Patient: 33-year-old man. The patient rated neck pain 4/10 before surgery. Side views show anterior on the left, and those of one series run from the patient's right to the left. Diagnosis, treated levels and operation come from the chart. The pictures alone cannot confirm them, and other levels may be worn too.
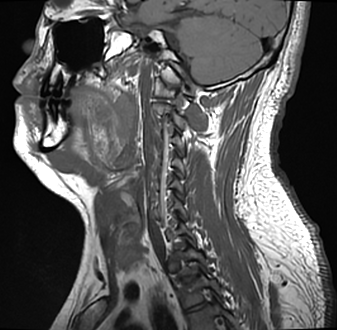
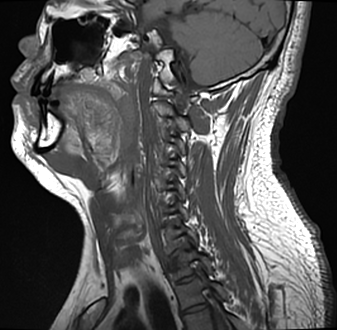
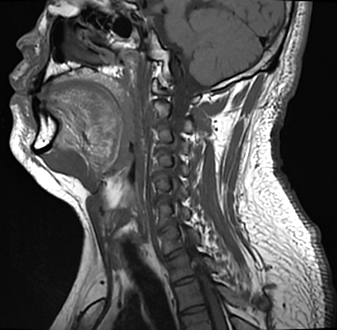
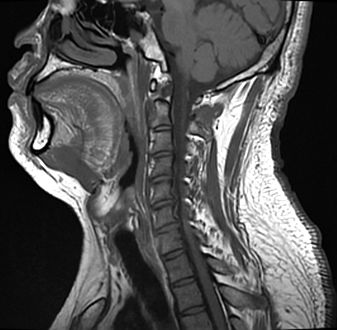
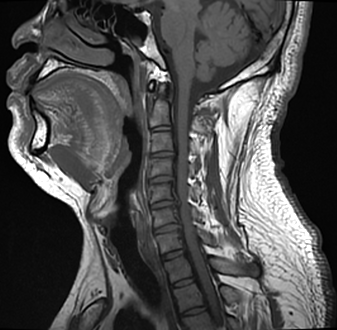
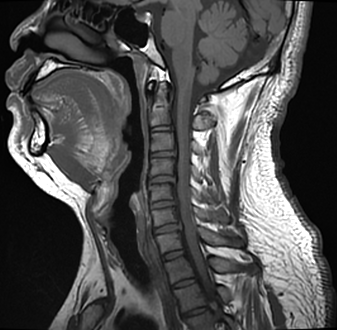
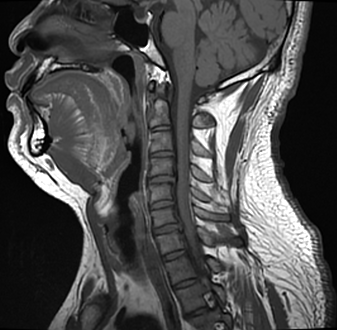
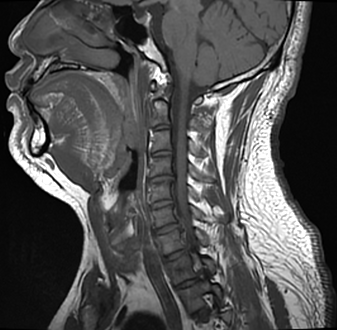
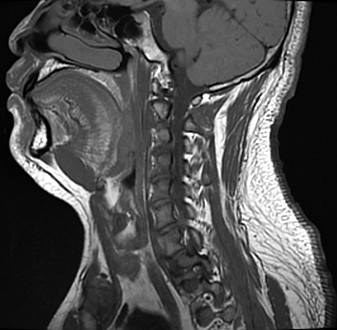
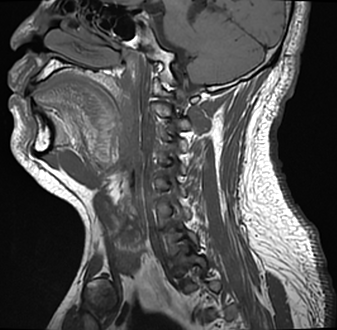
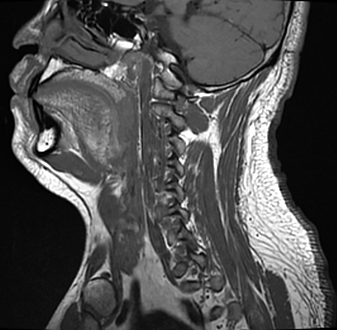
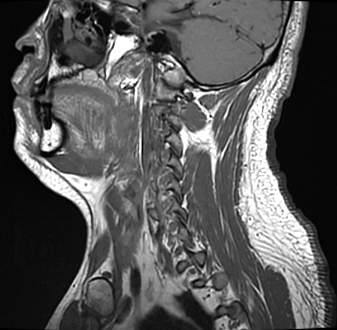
Images 1 to 12: T1-weighted MRI in the sagittal plane.
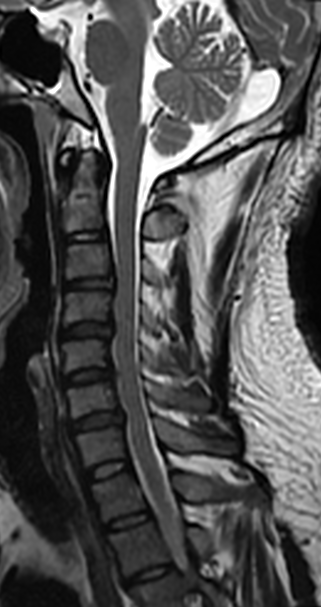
Image 13: sagittal T2-weighted MRI.
Diagnosis: symptomatic cervical spondylosis. The levels chosen for surgery are C5-6 and C6-7. Treatment: anterior discectomy and fusion, C5-6 and C6-7.